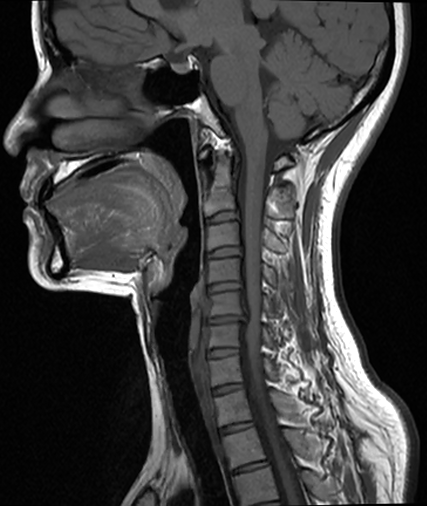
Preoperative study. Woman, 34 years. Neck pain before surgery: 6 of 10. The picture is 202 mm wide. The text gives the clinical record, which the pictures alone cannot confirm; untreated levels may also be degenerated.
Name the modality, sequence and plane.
This is a sagittal T1-weighted MRI of the neck.
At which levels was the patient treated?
C5/C6.
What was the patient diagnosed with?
Cervical spondylosis with both myelopathy and radiculopathy.
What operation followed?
Treatment: anterior discectomy and fusion, C5/C6.